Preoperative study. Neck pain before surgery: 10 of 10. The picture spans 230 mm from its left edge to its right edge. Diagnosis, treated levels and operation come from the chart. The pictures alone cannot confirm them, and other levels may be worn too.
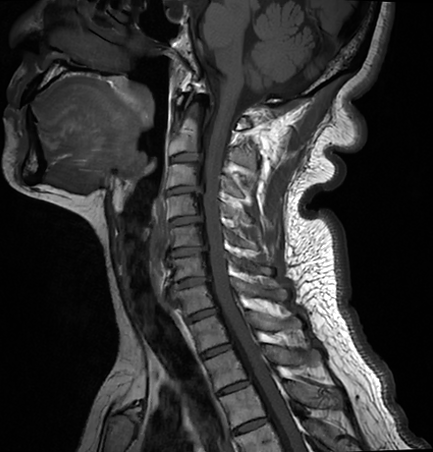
This is a sagittal T1-weighted MRI of the neck. The patient has cervical spondylosis. Two disc levels were treated: C5-6 and C6-7.